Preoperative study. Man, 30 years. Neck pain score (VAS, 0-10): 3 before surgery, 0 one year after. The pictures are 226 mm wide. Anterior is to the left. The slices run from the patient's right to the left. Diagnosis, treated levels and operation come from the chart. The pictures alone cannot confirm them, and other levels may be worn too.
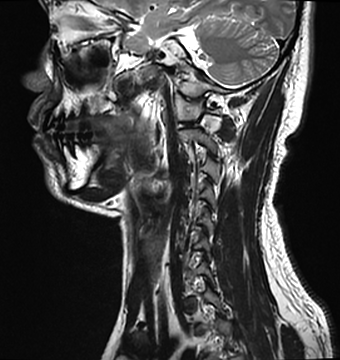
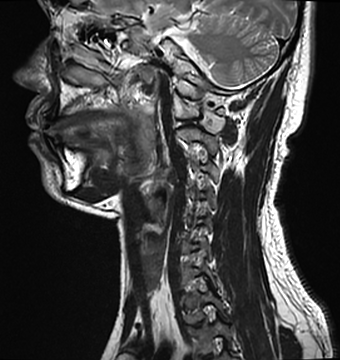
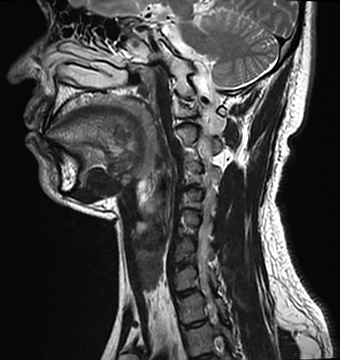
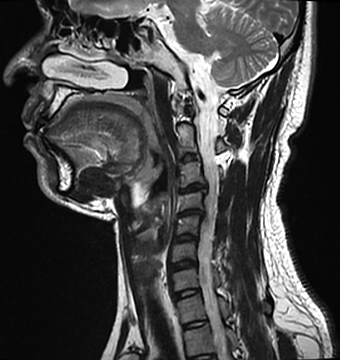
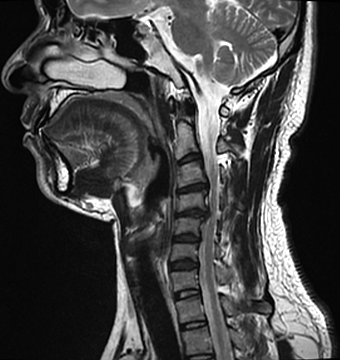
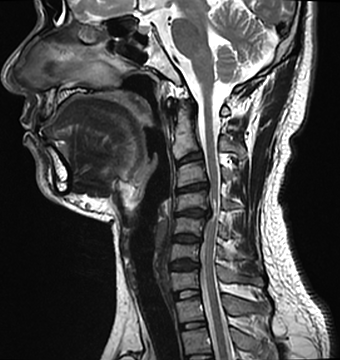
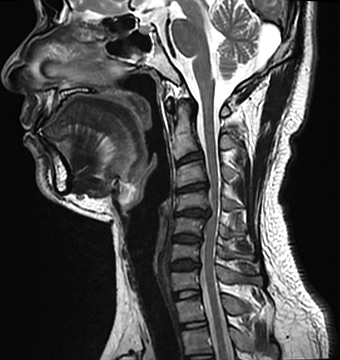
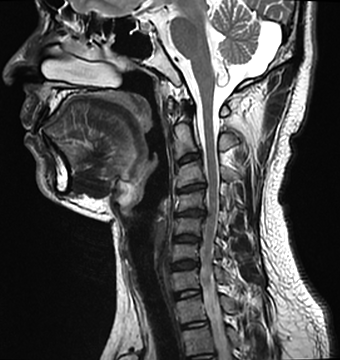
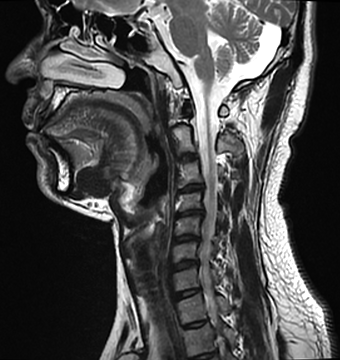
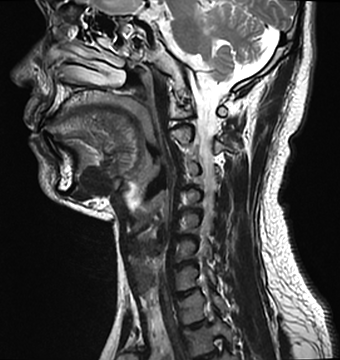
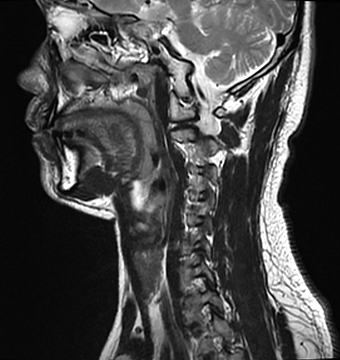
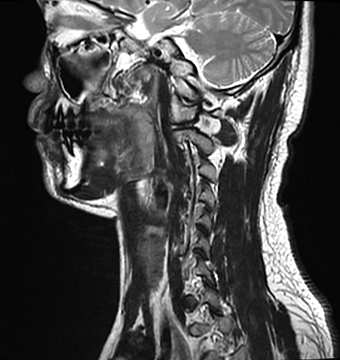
This is a sagittal T2-weighted MRI of the neck. The clinical diagnosis was cervical spondylosis. Two disc levels were treated: C3-C4 and C4-C5. Surgery was anterior cervical discectomy and fusion at C3-C4 and C4-C5.